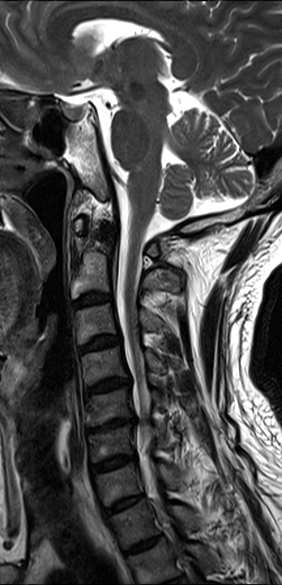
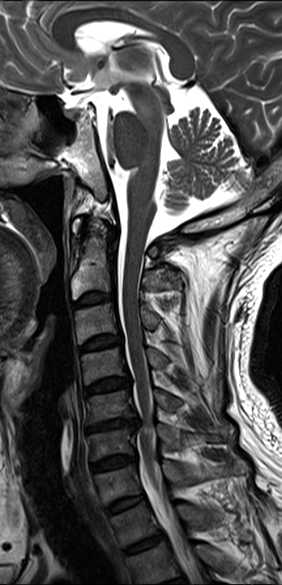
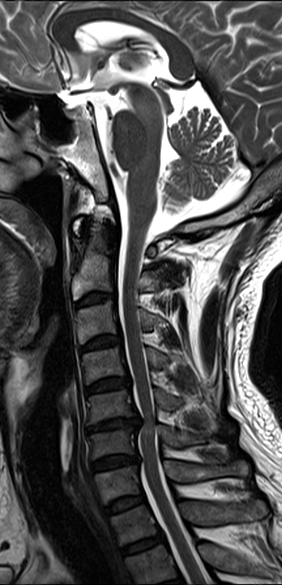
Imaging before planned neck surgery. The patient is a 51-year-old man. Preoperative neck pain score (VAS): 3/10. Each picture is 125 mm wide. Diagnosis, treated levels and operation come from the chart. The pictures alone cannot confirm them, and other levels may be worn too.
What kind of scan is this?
This is a T2-weighted MRI in the sagittal plane of the neck.
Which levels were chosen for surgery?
C5/C6.
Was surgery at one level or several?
One level.
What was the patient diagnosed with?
Symptomatic cervical spondylosis.
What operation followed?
The patient went on to anterior discectomy and fusion at C5/C6.